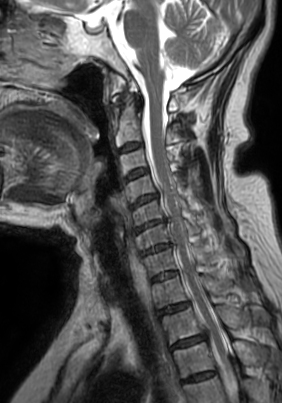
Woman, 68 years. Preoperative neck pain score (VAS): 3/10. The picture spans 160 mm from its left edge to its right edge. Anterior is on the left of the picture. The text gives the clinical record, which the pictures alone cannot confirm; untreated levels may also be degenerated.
Study: T2-weighted MRI in the sagittal plane of the cervical spine.
The clinical diagnosis was symptomatic cervical spondylosis. Surgery treated C5-6 and C6-7. The patient went on to anterior cervical discectomy and fusion at C5-6 and C6-7.